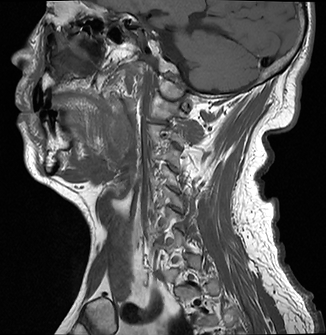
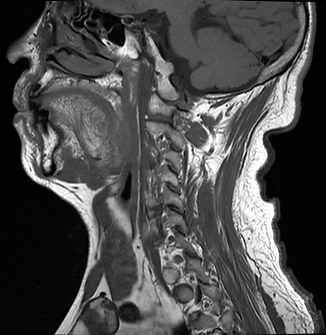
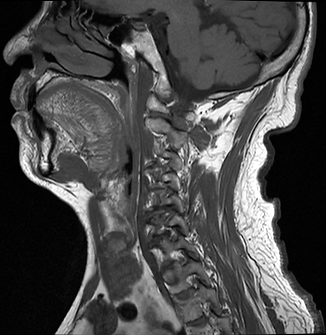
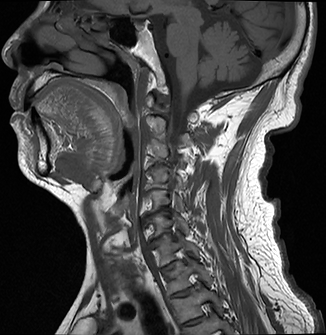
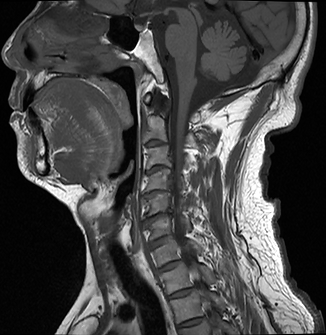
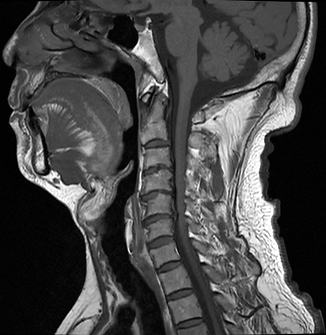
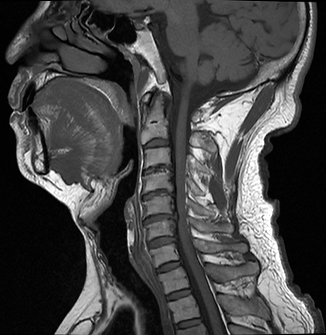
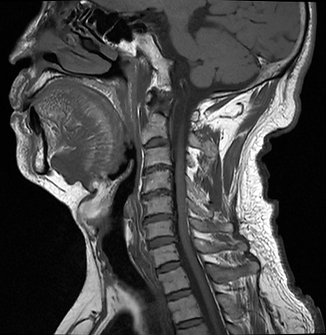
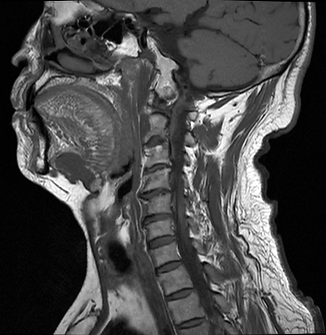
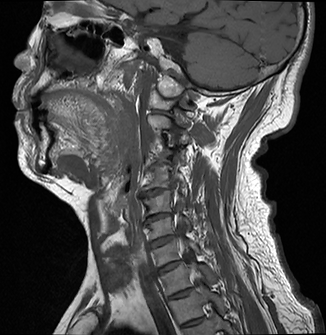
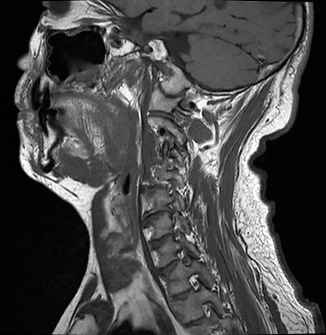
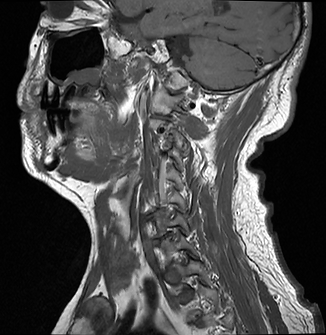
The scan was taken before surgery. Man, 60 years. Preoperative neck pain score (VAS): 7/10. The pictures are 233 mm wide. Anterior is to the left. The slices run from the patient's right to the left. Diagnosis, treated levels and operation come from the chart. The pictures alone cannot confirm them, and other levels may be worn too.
Study: This is a T1-weighted MRI in the sagittal plane of the neck.
Clinical diagnosis: cervical spondylosis. Surgery treated C4-5.